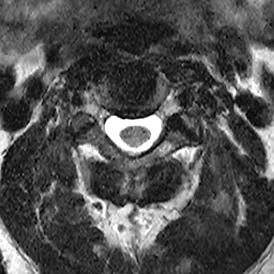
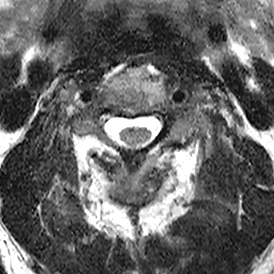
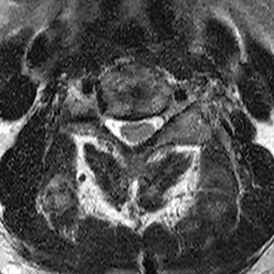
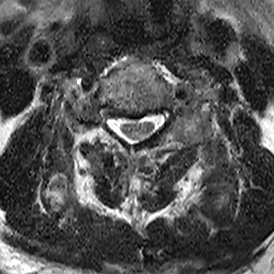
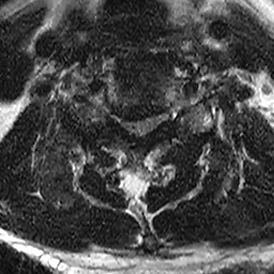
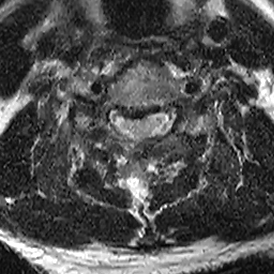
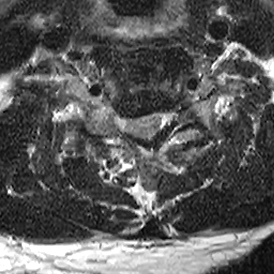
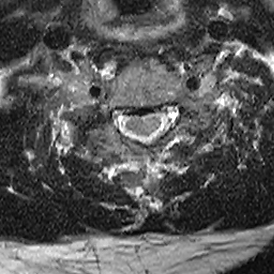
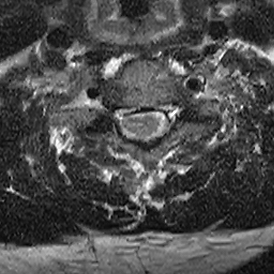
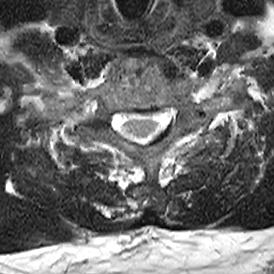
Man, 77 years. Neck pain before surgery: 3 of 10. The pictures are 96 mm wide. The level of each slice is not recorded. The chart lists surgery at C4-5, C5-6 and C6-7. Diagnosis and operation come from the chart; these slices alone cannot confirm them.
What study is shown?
Axial T2-weighted MRI of the cervical spine.
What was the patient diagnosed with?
Cervical spondylotic myeloradiculopathy.
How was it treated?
The patient went on to hybrid anterior surgery combining discectomy and corpectomy with fusion.